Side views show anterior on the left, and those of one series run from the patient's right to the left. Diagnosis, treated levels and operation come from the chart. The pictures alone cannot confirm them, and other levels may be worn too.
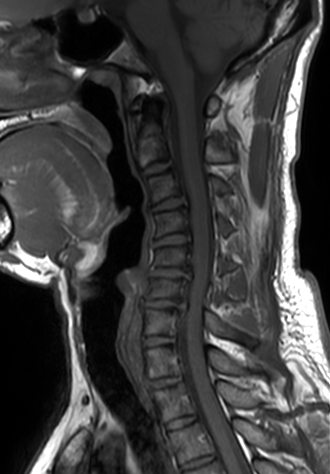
Image 1: sagittal T1-weighted MRI.
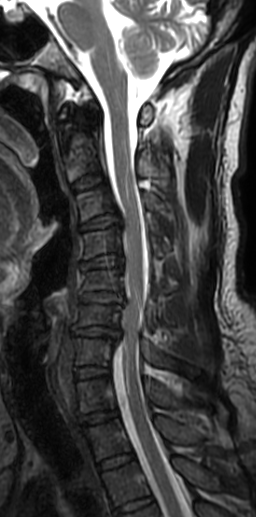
Image 2: sagittal T2-weighted MRI.
The patient has spondylosis of the cervical spine. Two disc levels were treated: C5/C6 and C6/C7. The patient went on to anterior discectomy and fusion at C5/C6 and C6/C7.